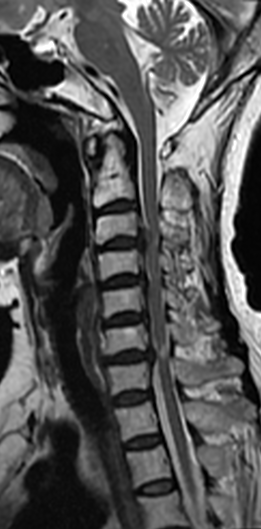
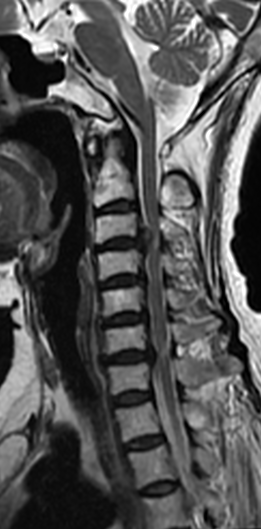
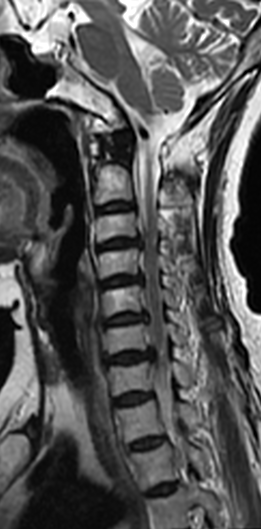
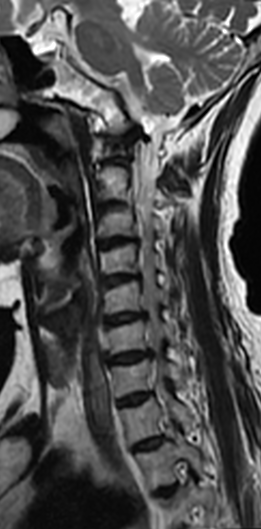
Images 1 to 4: sagittal T2-weighted MRI.
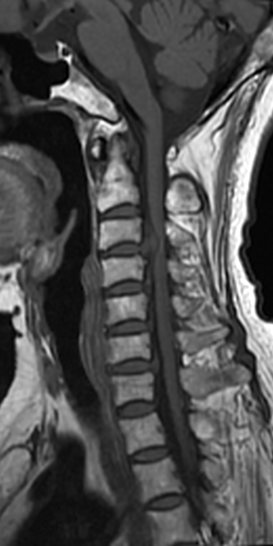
Image 5: T1-weighted MRI in the sagittal plane.
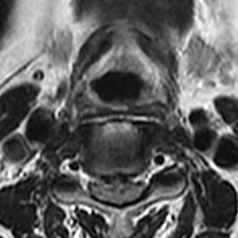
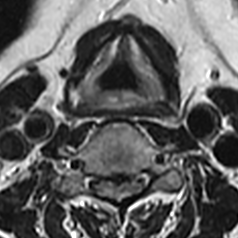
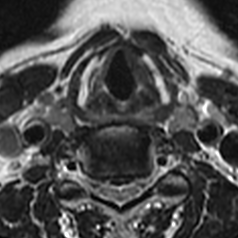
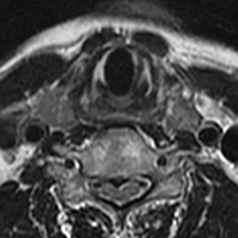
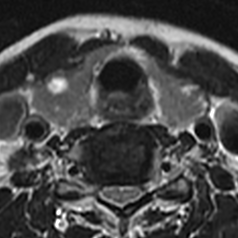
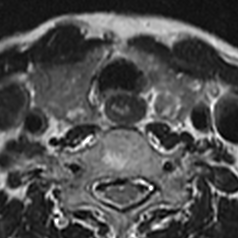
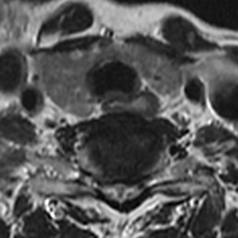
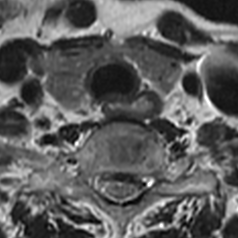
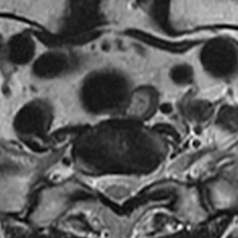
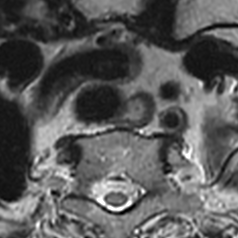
Images 6 to 15: axial T2-weighted MRI.
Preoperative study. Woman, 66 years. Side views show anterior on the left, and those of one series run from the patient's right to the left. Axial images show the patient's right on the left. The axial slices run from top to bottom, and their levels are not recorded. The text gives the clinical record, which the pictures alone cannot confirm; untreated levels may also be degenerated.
- The patient has symptomatic cervical spondylosis.
- The treated levels are C3-4 and C6-7.
- Treatment: ACDF, C3-4 and C6-7.